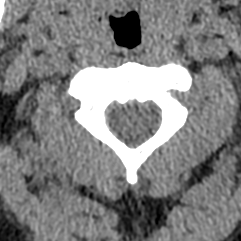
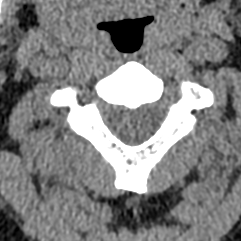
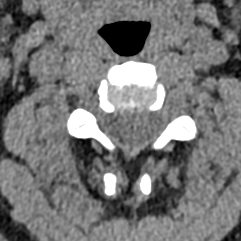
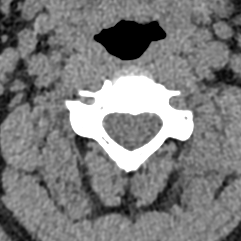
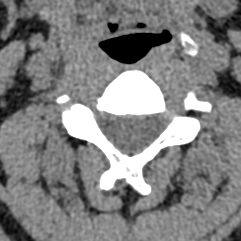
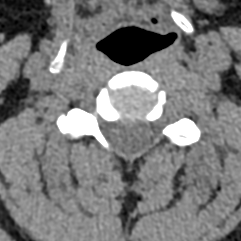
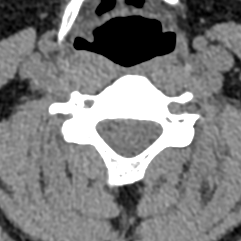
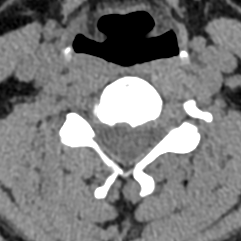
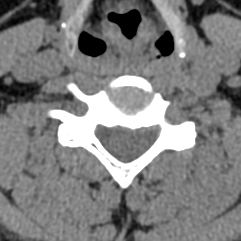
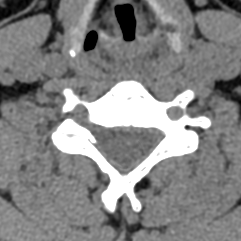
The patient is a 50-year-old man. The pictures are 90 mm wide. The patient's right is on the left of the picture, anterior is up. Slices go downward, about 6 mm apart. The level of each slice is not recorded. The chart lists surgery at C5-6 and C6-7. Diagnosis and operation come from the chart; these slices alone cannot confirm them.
Axial CT of the cervical spine. Clinical diagnosis: cervical spondylosis. The patient went on to anterior discectomy and fusion.